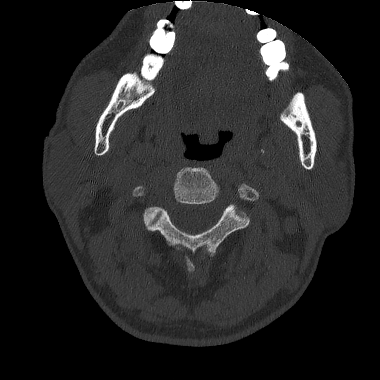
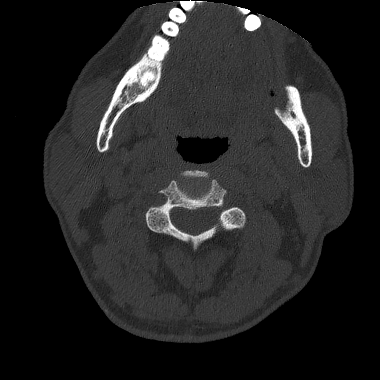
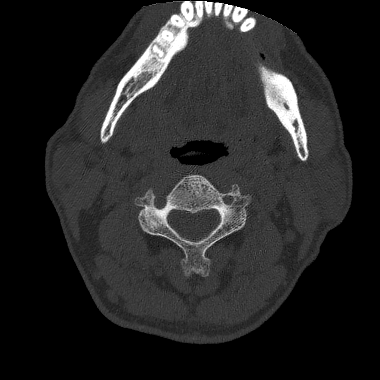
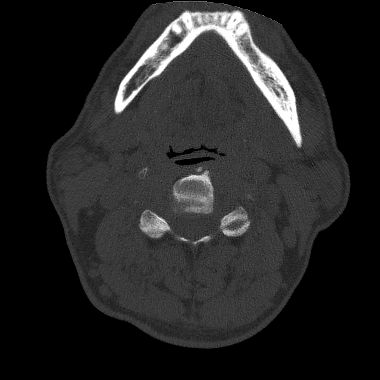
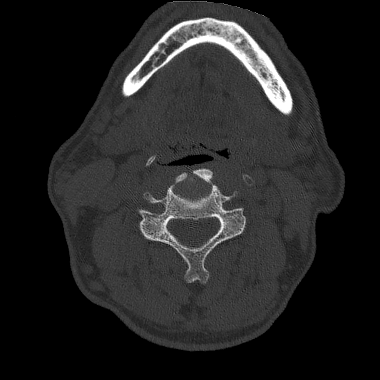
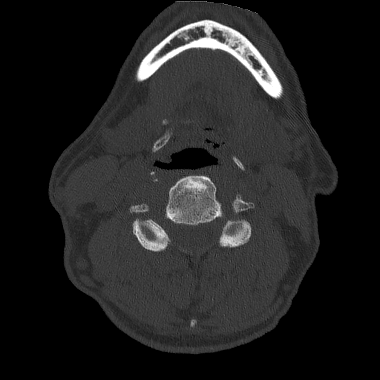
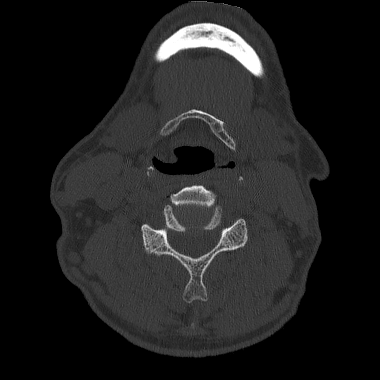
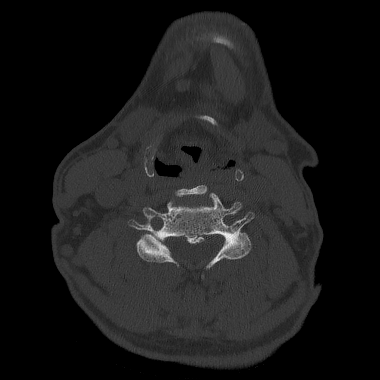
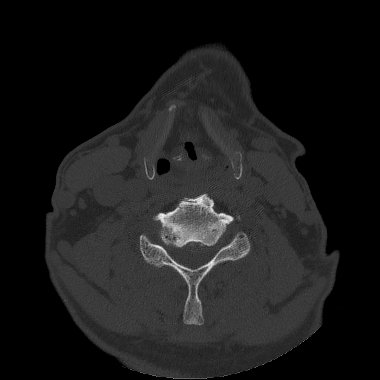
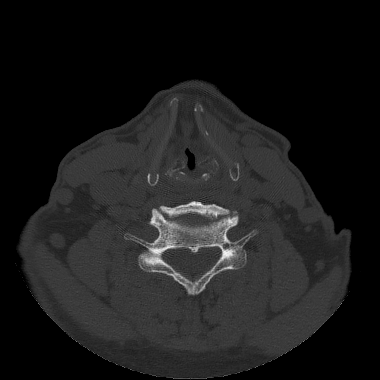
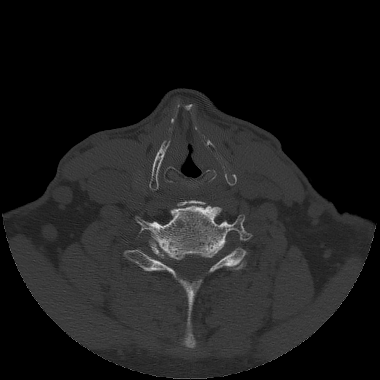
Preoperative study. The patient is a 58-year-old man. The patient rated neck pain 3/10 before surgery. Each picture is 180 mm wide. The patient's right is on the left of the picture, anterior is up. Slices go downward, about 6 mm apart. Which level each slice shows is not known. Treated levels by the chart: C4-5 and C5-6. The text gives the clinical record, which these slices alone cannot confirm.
{"study": "transverse CT", "clinical_diagnosis": "symptomatic cervical spondylosis", "operation": "anterior corpectomy and fusion"}